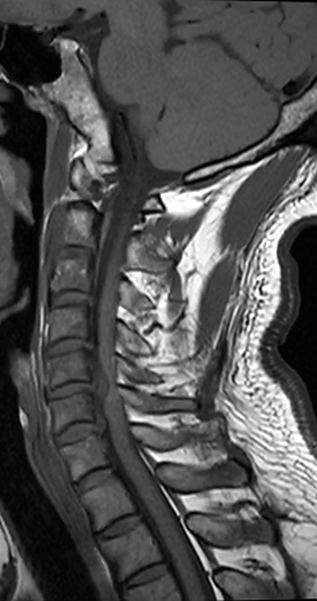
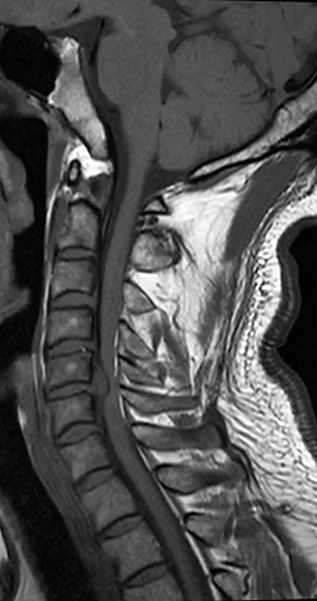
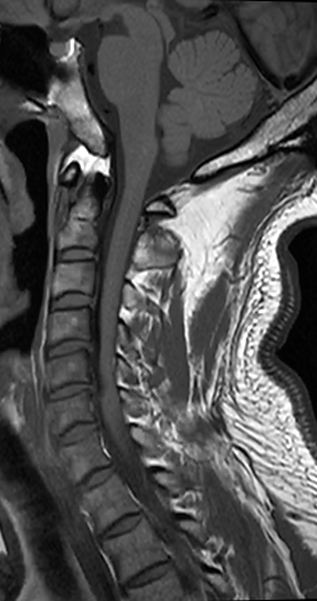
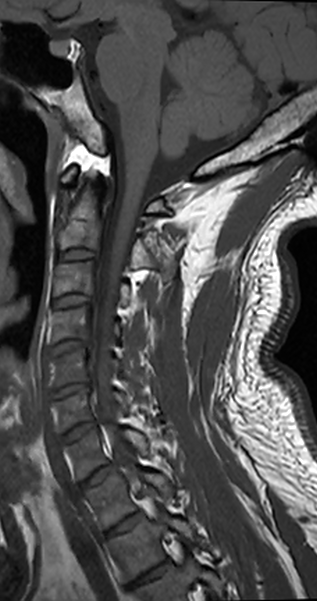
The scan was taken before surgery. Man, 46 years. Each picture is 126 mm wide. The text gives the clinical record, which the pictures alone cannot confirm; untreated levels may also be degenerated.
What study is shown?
This is a sagittal T1-weighted MRI of the neck.
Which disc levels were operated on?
C5-6 and C6-7.
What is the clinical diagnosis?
Spondylosis of the cervical spine.
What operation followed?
Treatment: anterior discectomy and fusion, C5-6 and C6-7.